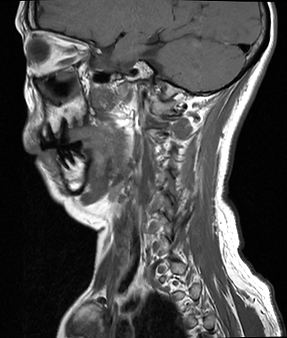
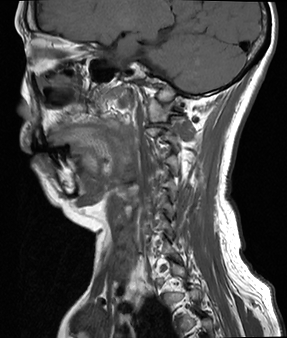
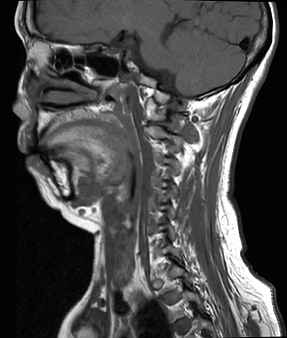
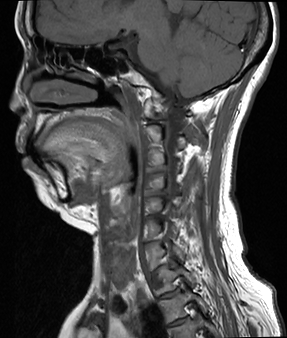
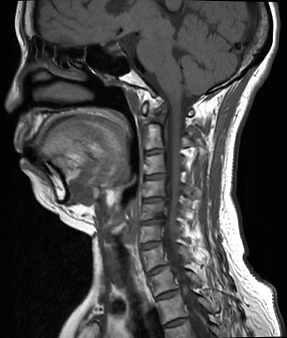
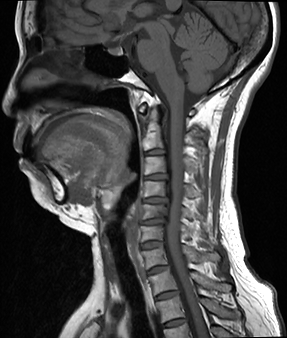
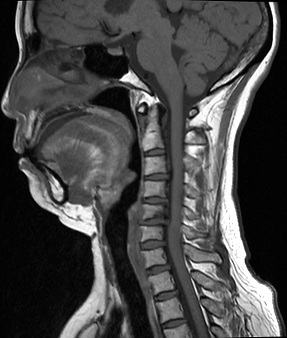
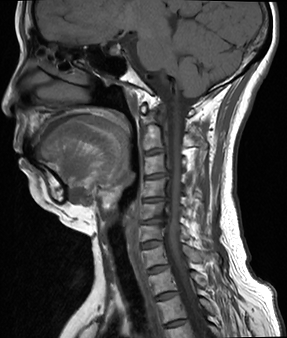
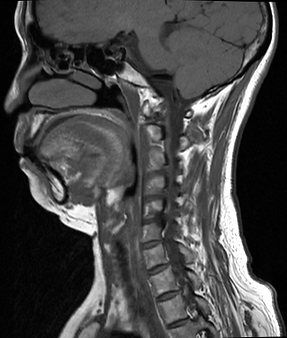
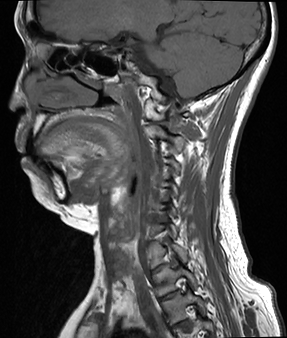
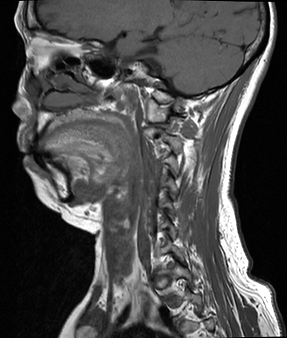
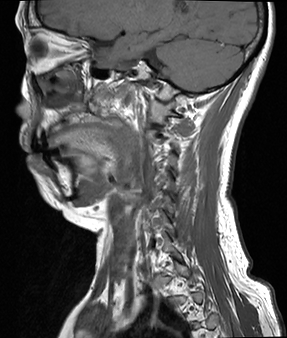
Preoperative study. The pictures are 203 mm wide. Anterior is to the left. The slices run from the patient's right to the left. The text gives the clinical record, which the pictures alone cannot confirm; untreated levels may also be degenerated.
{"study": "sagittal T1-weighted MRI", "clinical_diagnosis": "symptomatic cervical spondylosis", "levels": ["C3-4", "C4-5", "C5-6"], "operation": "anterior discectomy and fusion"}